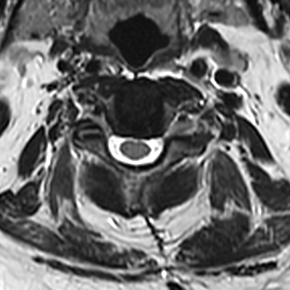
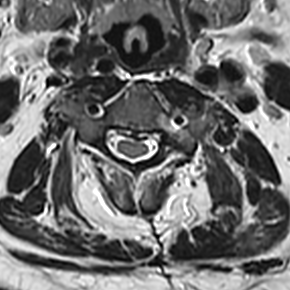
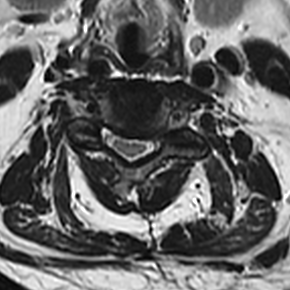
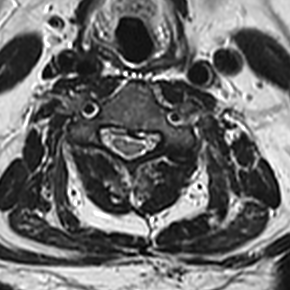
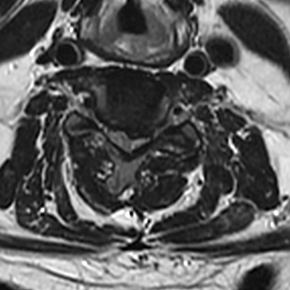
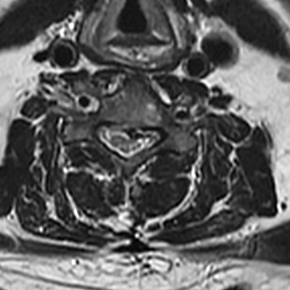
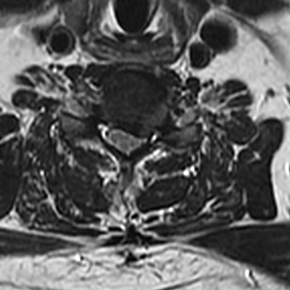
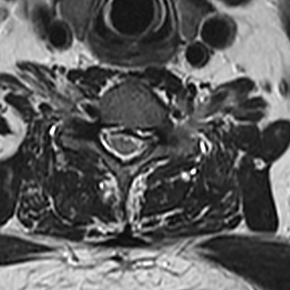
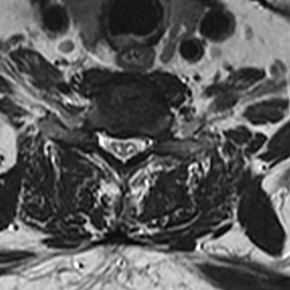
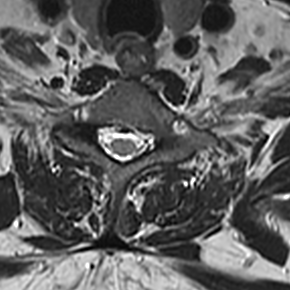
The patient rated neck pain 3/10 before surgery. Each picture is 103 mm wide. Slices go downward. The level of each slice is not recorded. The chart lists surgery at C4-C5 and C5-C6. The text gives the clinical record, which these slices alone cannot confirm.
- Transverse T2 MRI of the cervical spine.
- Diagnosis: spondylosis of the cervical spine.
- The patient went on to anterior corpectomy and fusion.